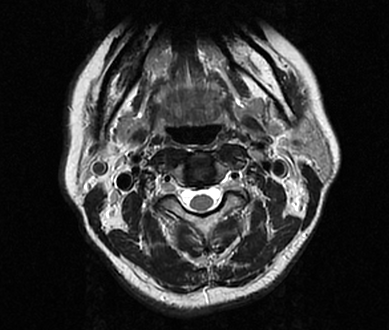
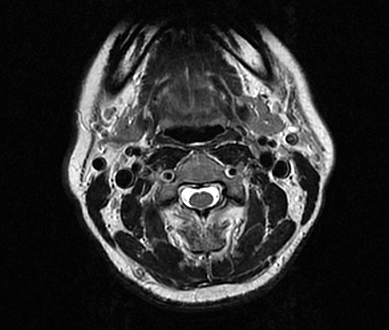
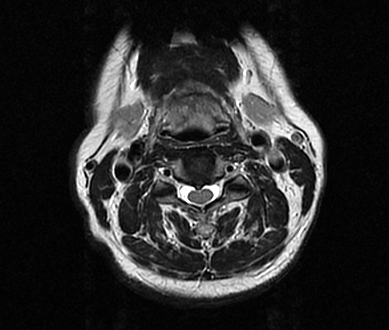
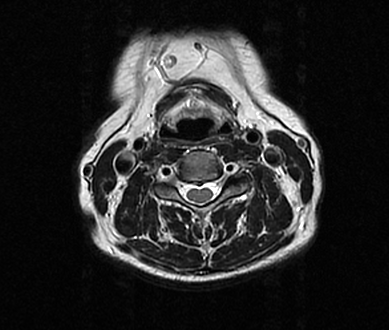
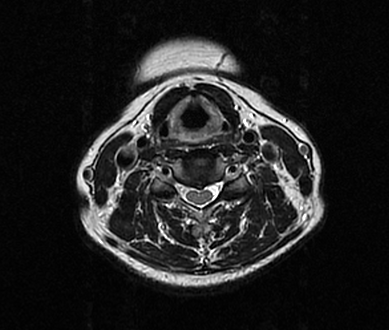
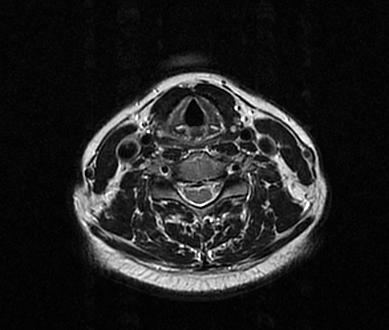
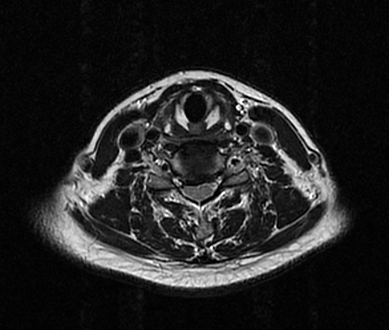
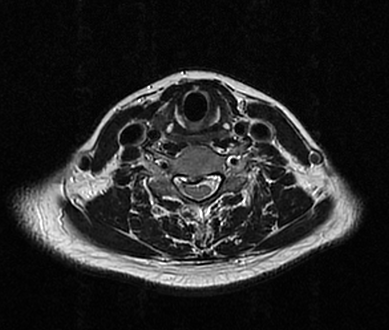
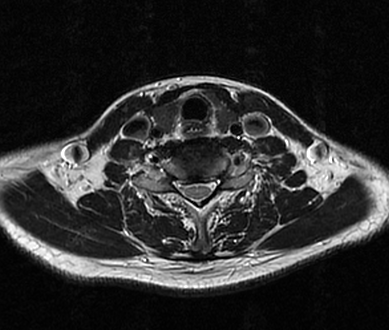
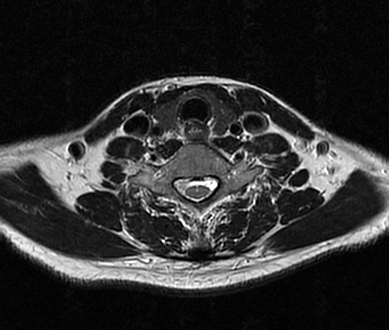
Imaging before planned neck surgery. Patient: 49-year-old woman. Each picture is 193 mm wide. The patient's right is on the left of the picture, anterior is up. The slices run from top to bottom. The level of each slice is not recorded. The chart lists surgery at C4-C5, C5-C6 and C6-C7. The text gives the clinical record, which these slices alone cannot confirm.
Study: This is a T2-weighted MRI in the axial plane of the neck.
Diagnosis: spondylosis of the cervical spine. Treatment: anterior cervical discectomy and fusion (ACDF).